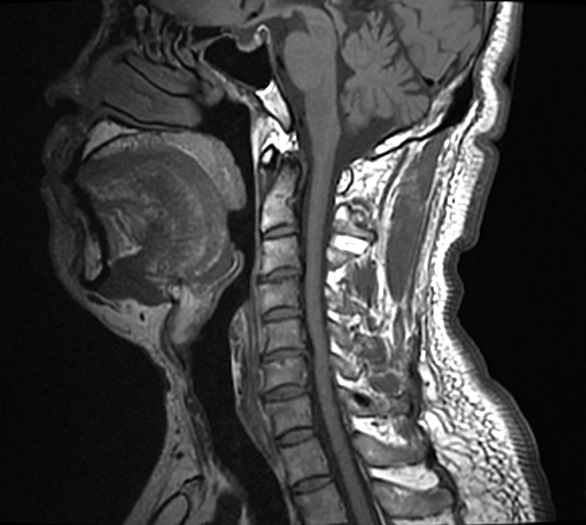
Image 1: sagittal T1 MRI.
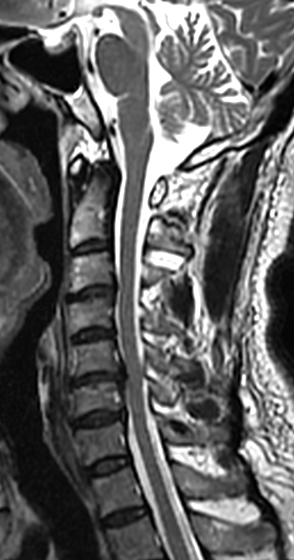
Image 2: T2-weighted MRI in the sagittal plane.
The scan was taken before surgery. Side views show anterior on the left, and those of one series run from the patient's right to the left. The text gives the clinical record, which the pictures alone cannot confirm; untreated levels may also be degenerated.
The patient has symptomatic cervical spondylosis. The level chosen for surgery is C5-C6. Treatment: ACDF, C5-C6.